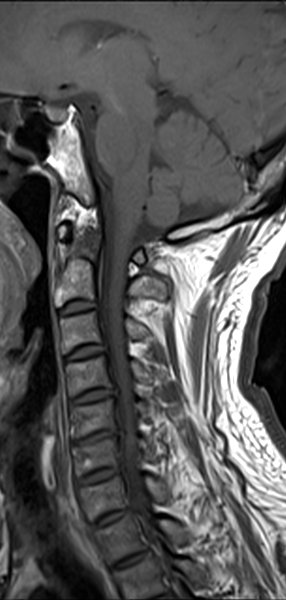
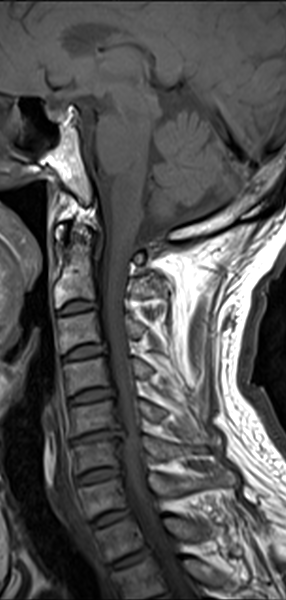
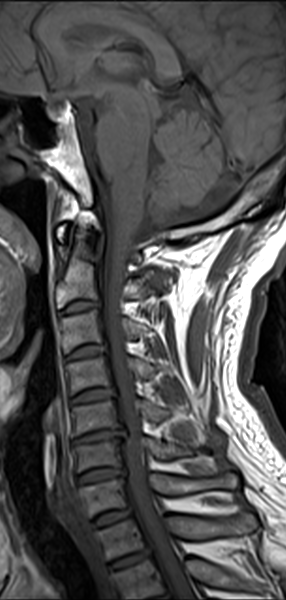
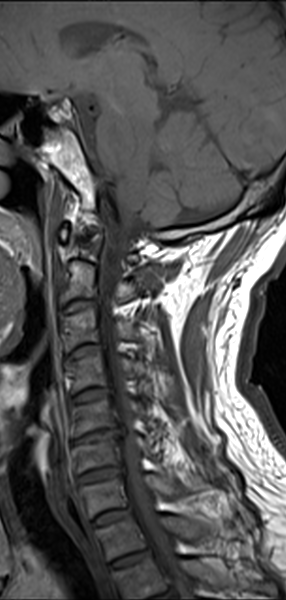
Images 1 to 4: sagittal T1 MRI.
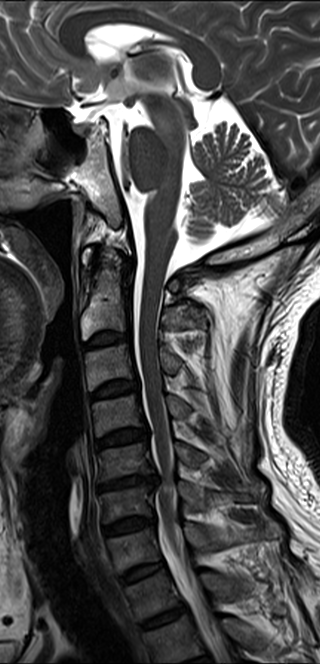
Image 5: T2-weighted MRI in the sagittal plane.
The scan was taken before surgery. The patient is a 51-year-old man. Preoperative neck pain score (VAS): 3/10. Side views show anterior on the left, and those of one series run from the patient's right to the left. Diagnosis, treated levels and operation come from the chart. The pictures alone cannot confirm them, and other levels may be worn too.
The clinical diagnosis was spondylosis of the cervical spine. One disc level was treated: C5/C6.